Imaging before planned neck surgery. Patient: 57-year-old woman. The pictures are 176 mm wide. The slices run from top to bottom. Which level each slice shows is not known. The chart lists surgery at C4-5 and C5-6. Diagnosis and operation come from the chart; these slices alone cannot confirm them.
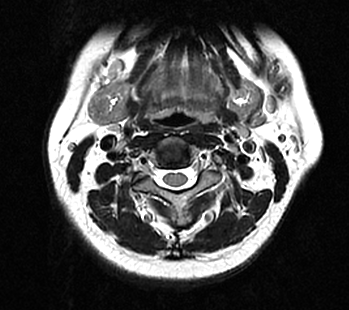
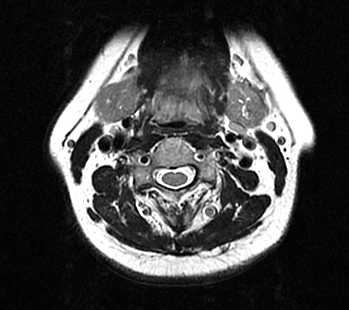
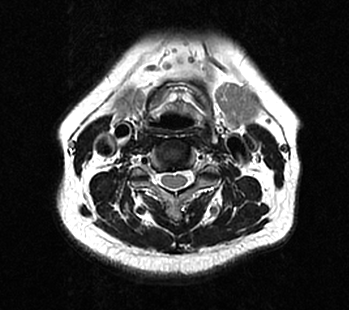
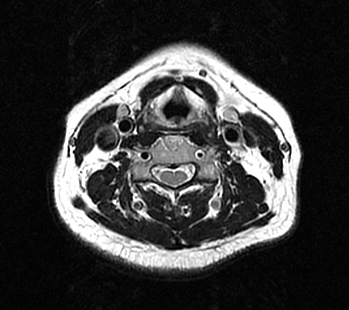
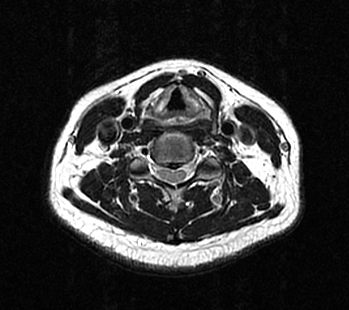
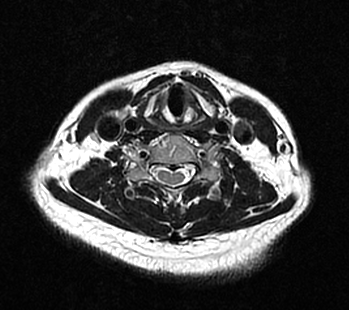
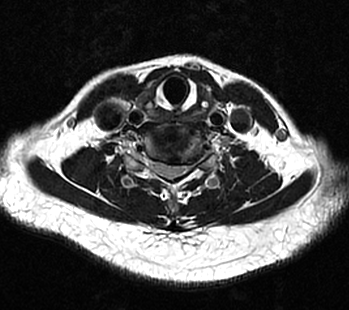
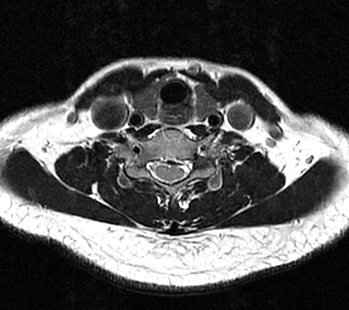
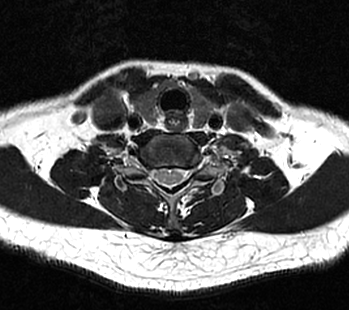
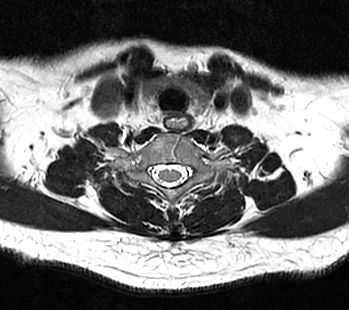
Cervical spine, T2-weighted MRI in the axial plane. The clinical diagnosis was symptomatic cervical spondylosis.